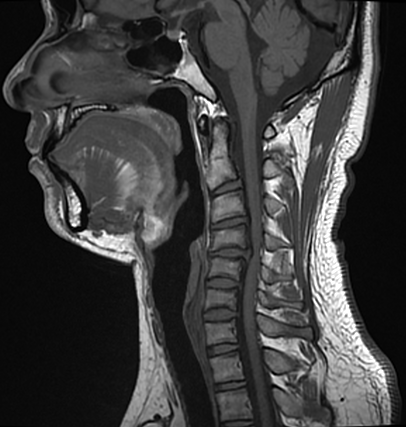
Image 1: sagittal T1 MRI.
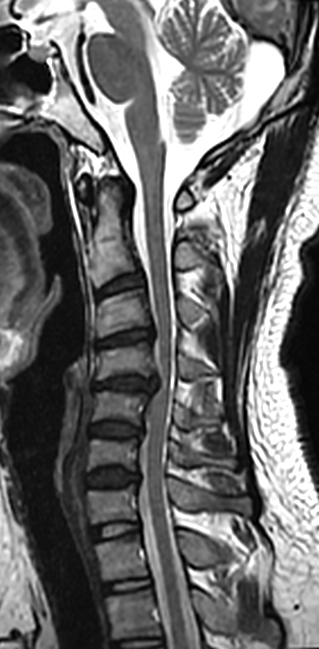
Image 2: sagittal T2-weighted MRI.
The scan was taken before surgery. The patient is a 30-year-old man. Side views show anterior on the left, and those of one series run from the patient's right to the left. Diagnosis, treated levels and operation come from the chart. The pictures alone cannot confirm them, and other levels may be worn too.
{"study": "cervical spine", "clinical_diagnosis": "cervical spondylosis", "levels": ["C3-4", "C4-5"], "operation": "anterior cervical discectomy and fusion (ACDF)"}